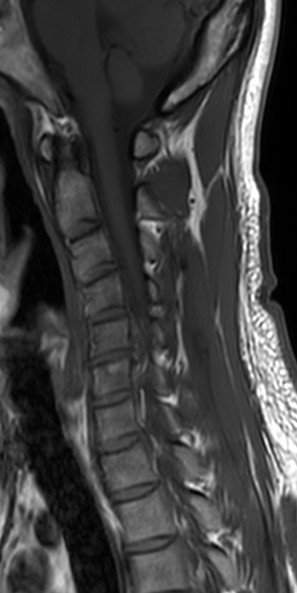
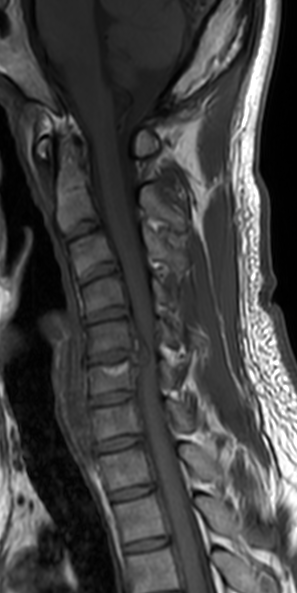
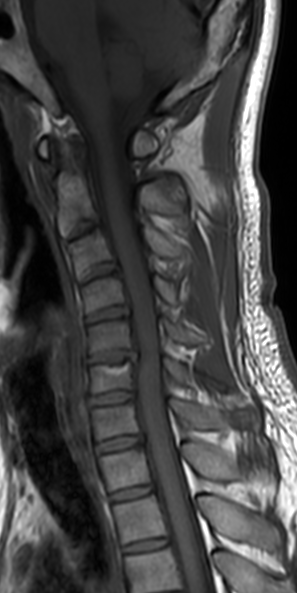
Images 1 to 3: sagittal T1-weighted MRI.
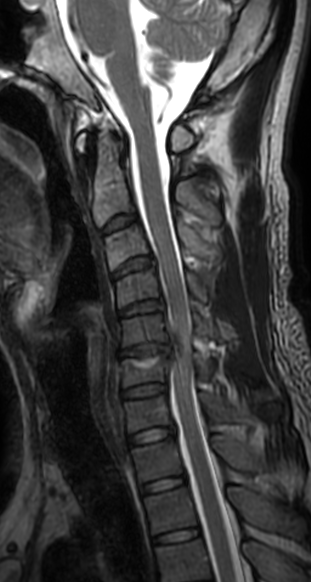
Image 4: sagittal T2-weighted MRI.
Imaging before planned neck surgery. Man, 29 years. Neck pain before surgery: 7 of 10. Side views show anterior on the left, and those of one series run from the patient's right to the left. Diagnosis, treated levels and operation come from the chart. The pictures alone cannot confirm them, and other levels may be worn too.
- The clinical diagnosis was cervical spondylosis with both myelopathy and radiculopathy.
- Surgery treated C5-C6.
- The patient went on to anterior cervical discectomy and fusion (ACDF) at C5-C6.